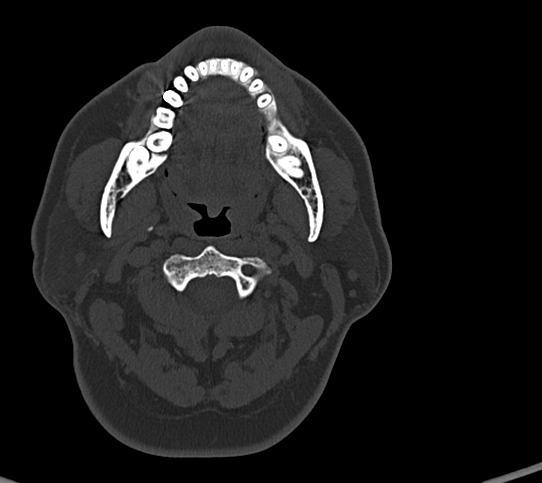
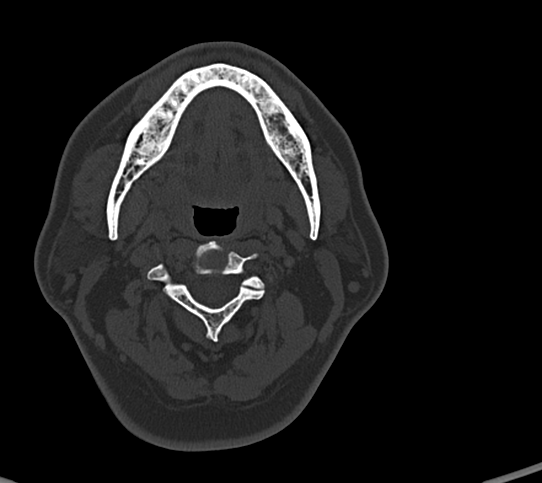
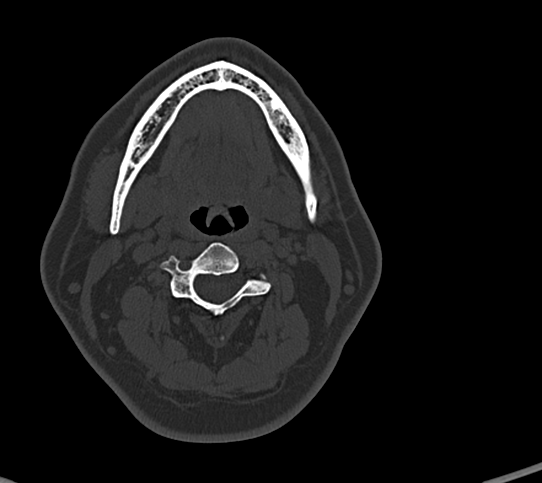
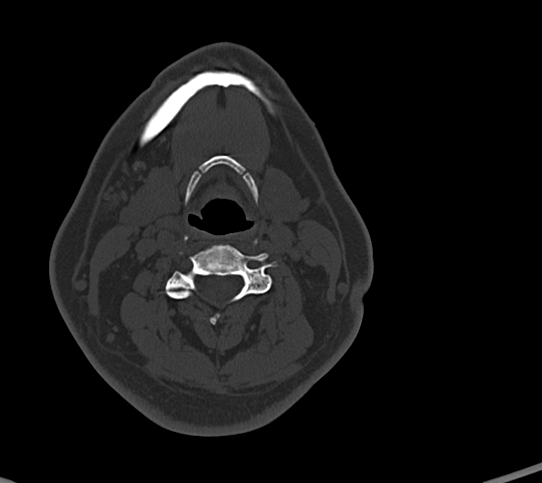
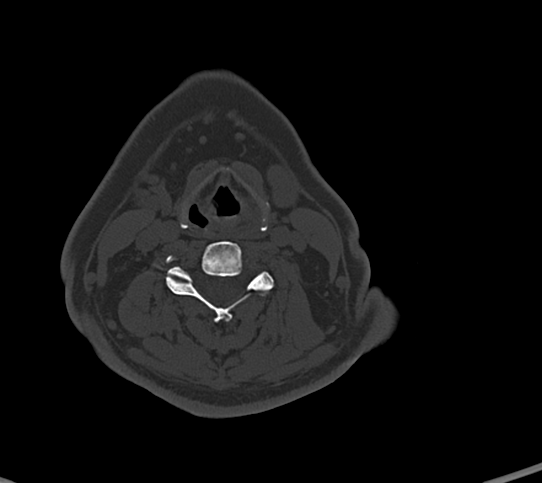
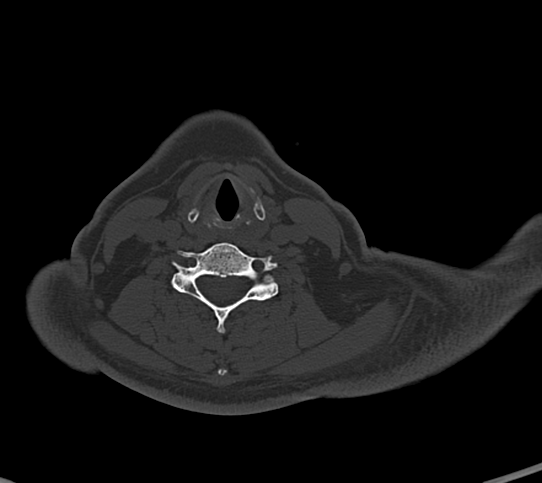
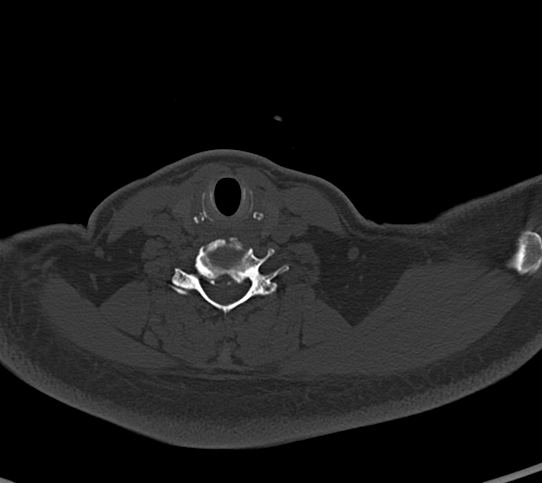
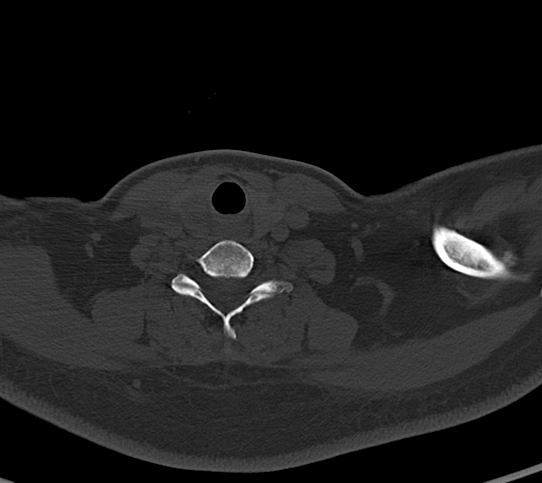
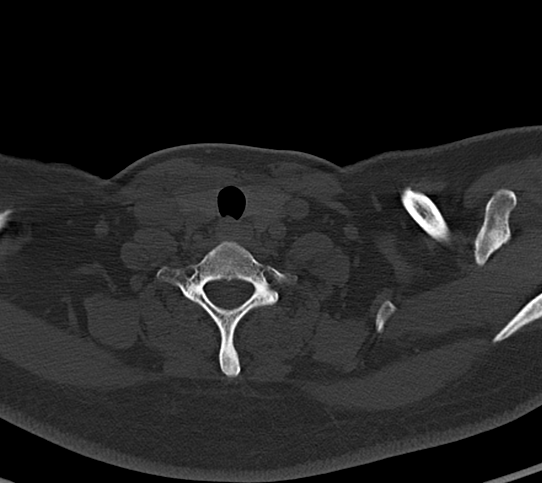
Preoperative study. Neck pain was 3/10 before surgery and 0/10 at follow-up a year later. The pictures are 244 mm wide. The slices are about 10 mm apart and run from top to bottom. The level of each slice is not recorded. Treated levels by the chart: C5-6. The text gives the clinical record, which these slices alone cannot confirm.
Study: Cervical spine, transverse CT.
The patient has spondylosis of the cervical spine.